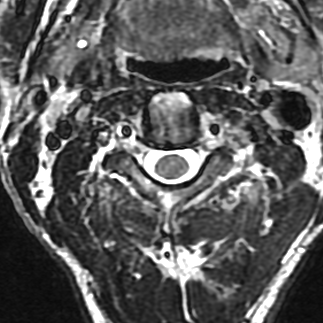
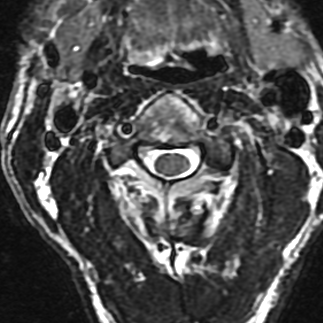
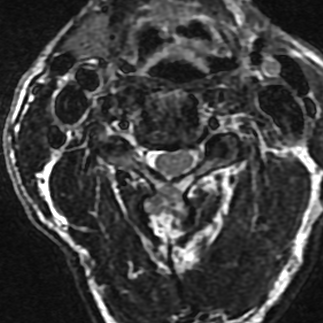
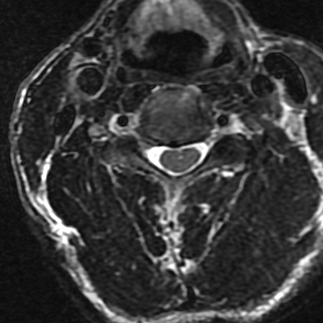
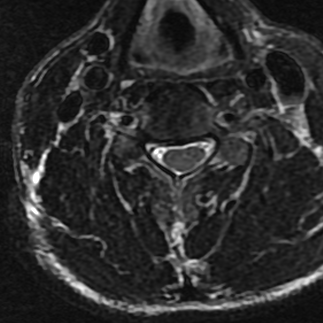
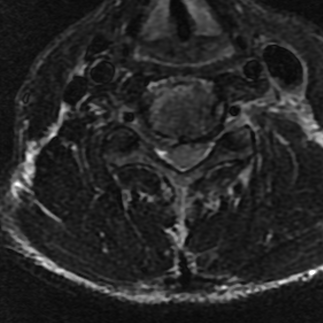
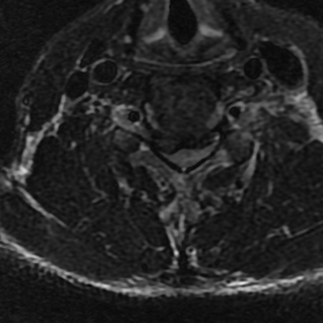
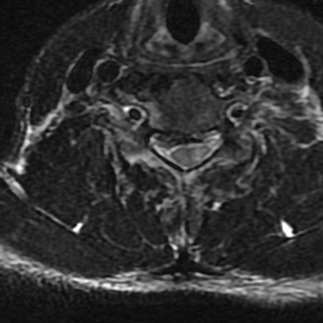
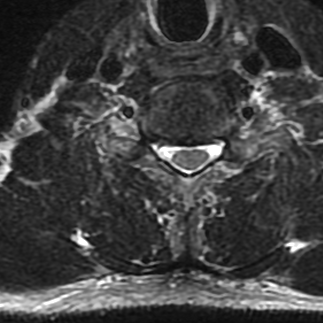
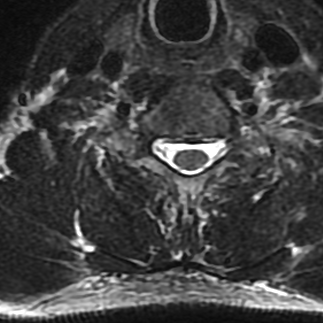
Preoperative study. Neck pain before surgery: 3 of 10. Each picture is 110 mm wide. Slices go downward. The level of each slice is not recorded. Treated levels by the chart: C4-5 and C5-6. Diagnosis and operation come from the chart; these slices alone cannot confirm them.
- Cervical spine, transverse T2 MRI.
- The clinical diagnosis was symptomatic cervical spondylosis.
- Surgery was anterior corpectomy and fusion.